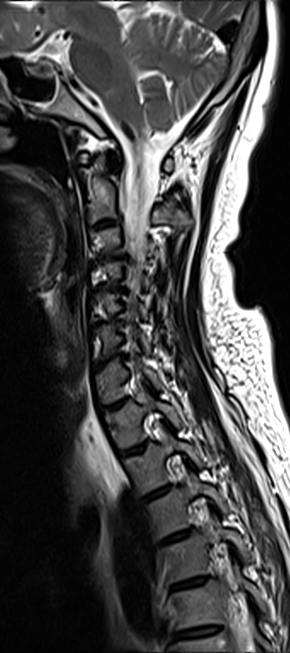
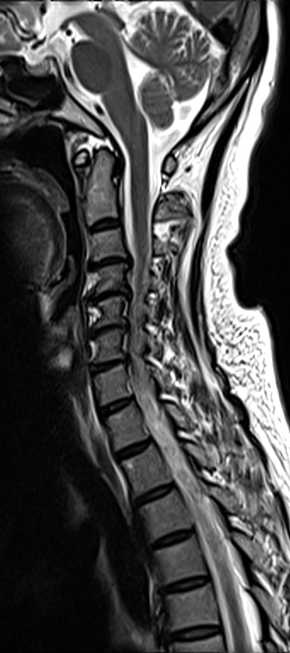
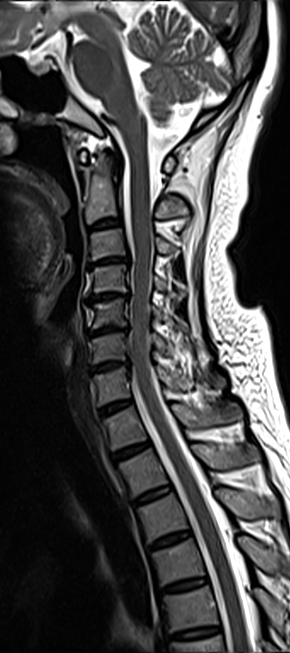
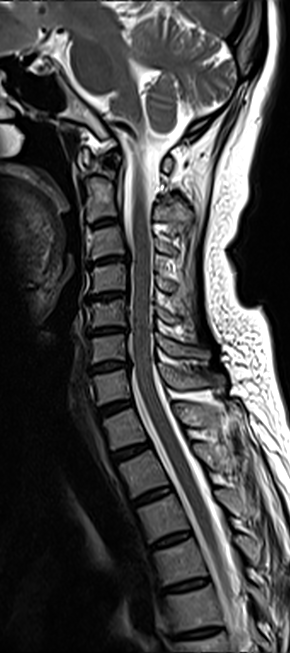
Images 1 to 4: sagittal T2 MRI.
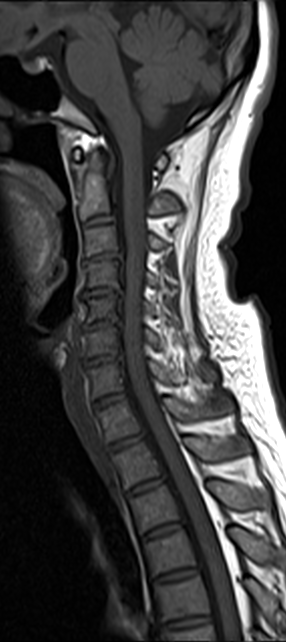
Image 5: sagittal T1-weighted MRI.
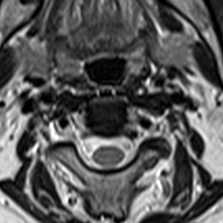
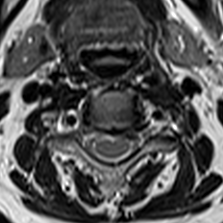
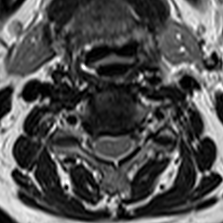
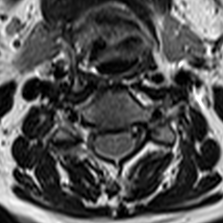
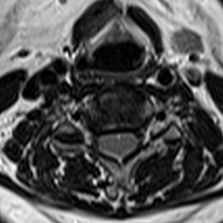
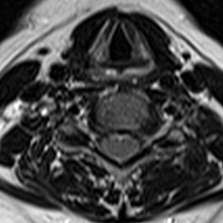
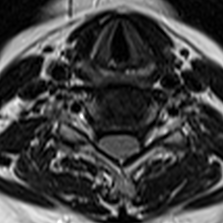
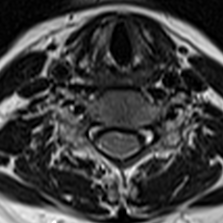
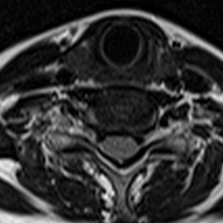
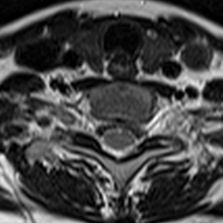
Images 6 to 15: transverse T2 MRI.
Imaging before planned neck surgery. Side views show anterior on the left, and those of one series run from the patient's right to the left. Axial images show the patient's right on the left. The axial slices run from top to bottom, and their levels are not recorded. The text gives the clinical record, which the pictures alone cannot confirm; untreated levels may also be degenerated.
The patient has spondylosis of the cervical spine. Two disc levels were treated: C4/C5 and C5/C6. Treatment: ACDF, C4/C5 and C5/C6.